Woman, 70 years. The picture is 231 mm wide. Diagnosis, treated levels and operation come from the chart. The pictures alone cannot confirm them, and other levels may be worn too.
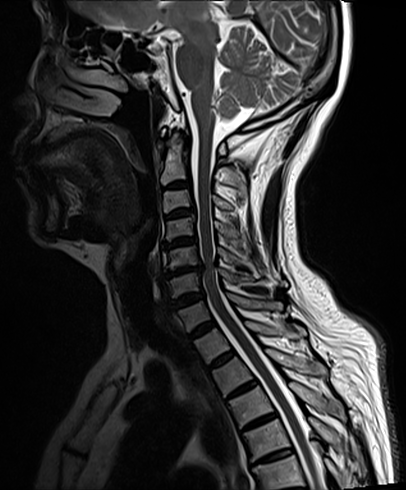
{"study": "T2-weighted MRI in the sagittal plane", "clinical_diagnosis": "cervical spondylosis", "levels": ["C5-6"], "operation": "anterior discectomy and fusion"}